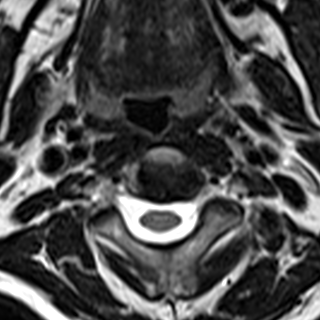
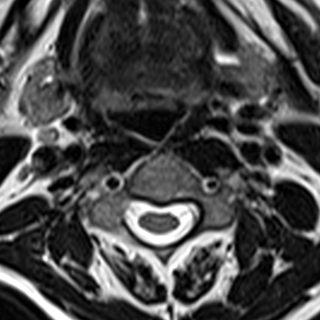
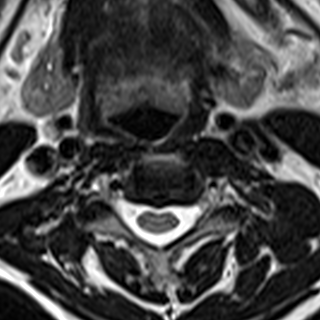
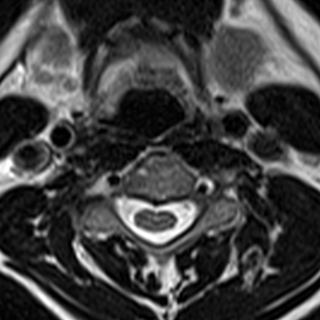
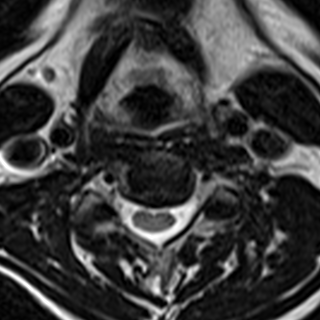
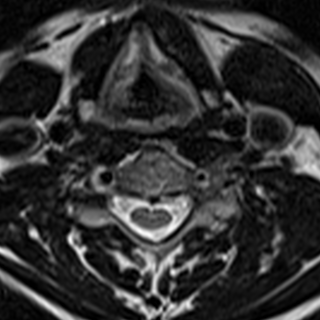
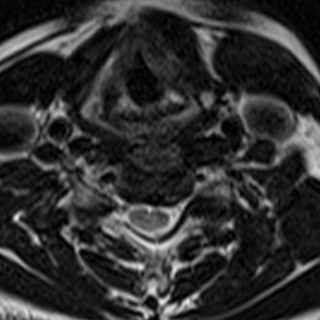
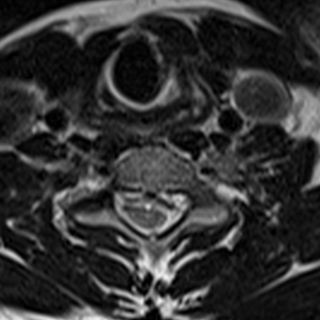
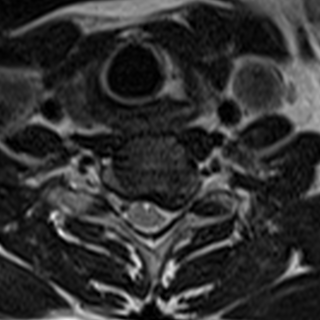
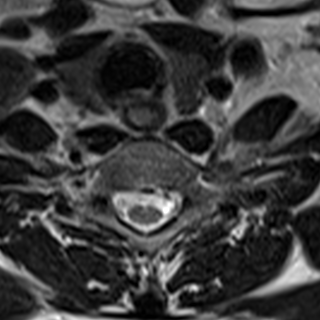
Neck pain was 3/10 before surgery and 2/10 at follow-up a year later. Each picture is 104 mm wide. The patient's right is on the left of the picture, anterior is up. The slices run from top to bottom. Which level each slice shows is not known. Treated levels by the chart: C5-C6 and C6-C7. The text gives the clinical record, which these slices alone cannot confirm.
{"study": "transverse T2 MRI", "clinical_diagnosis": "symptomatic cervical spondylosis", "operation": "ACDF"}